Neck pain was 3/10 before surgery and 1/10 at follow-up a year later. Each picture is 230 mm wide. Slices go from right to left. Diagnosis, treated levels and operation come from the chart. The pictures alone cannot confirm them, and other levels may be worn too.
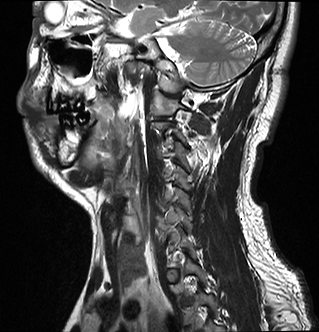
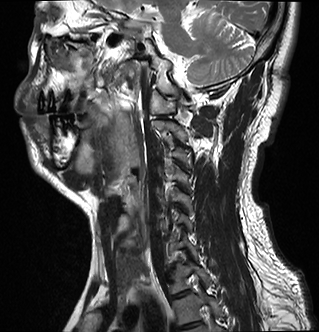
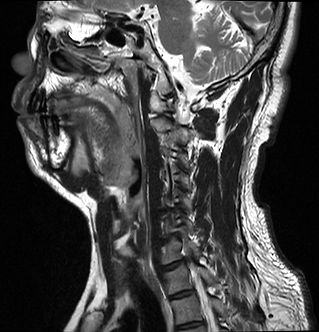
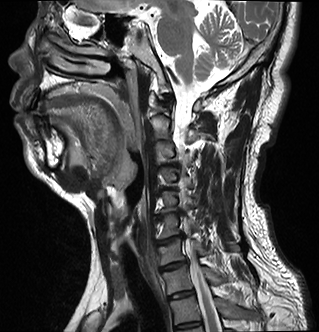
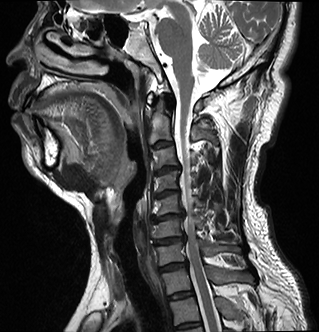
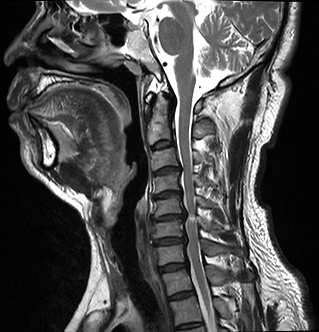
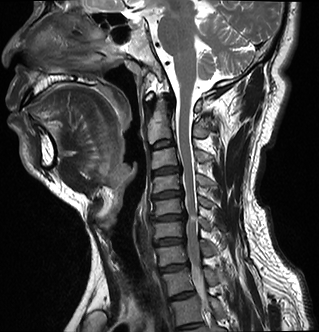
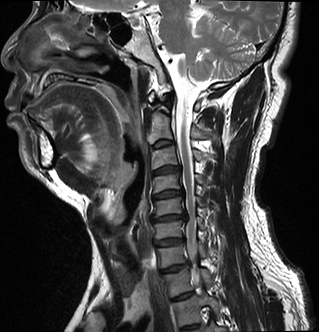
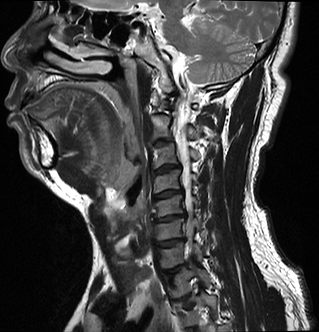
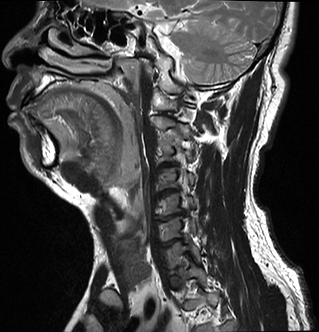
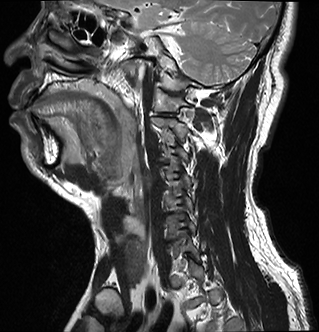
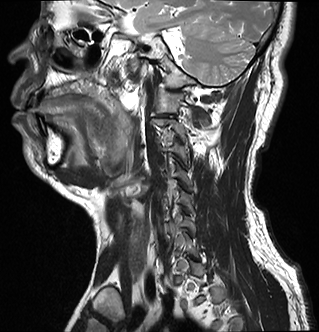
This is a sagittal T2-weighted MRI of the neck. Clinical diagnosis: spondylosis of the cervical spine. Two disc levels were treated: C5-6 and C6-7. The patient went on to anterior cervical discectomy and fusion at C5-6 and C6-7.